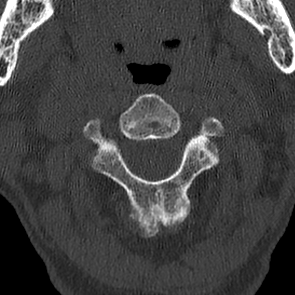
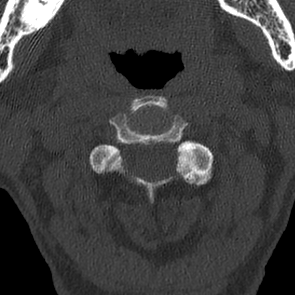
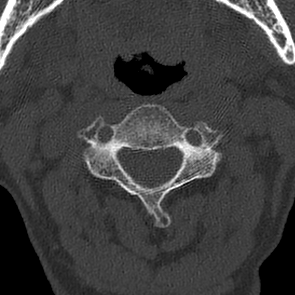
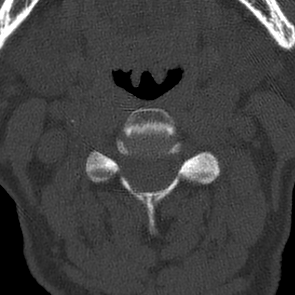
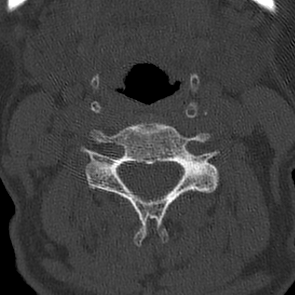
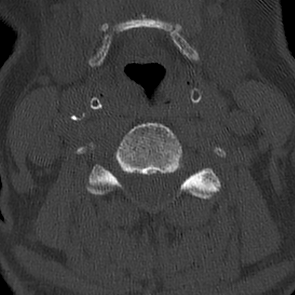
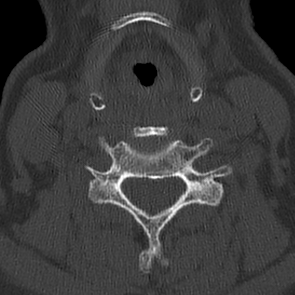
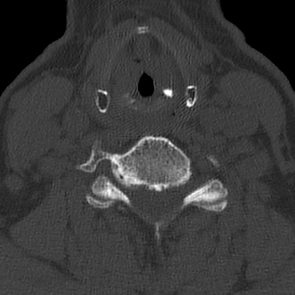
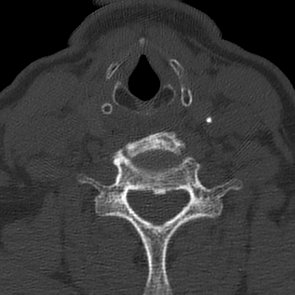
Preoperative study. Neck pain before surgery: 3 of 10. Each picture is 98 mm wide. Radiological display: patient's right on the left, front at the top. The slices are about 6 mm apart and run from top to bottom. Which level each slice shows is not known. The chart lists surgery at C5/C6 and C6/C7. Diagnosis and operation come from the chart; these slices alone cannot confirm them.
- This is an axial CT of the neck.
- The clinical diagnosis was symptomatic cervical spondylosis.
- The patient went on to anterior cervical discectomy and fusion (ACDF).